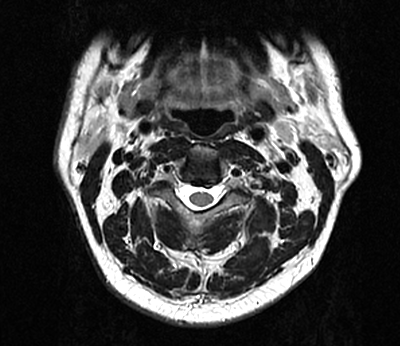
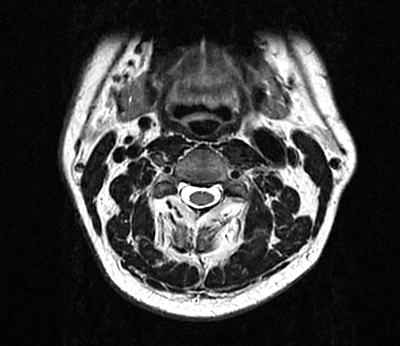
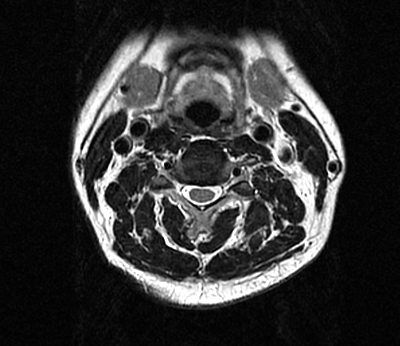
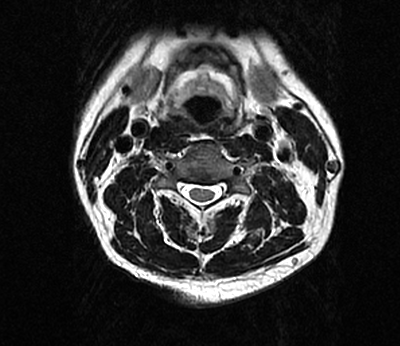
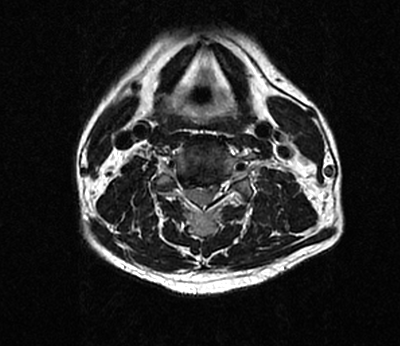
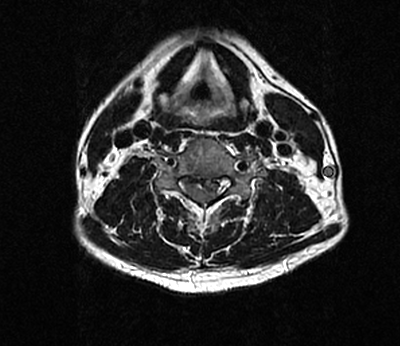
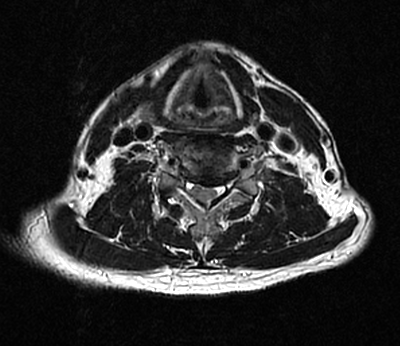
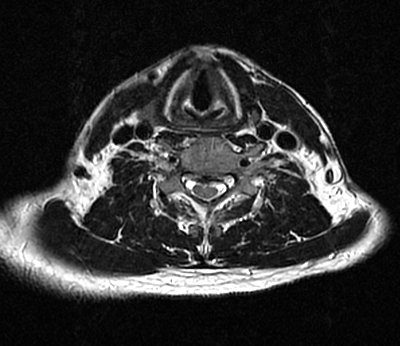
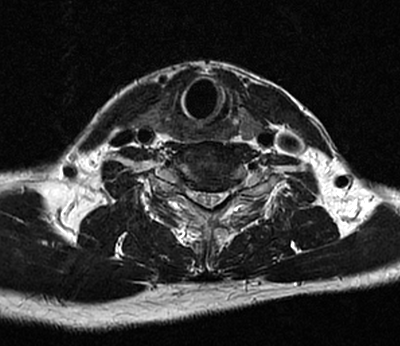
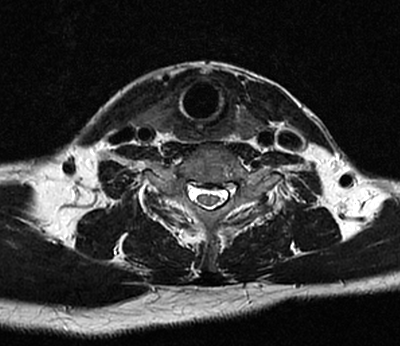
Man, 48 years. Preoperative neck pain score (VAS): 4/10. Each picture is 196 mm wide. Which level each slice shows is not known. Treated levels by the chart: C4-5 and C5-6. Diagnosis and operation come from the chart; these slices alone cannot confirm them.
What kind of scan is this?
This is a T2-weighted MRI in the axial plane of the neck.
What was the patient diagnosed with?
Cervical spondylotic myeloradiculopathy.
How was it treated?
The patient went on to anterior corpectomy and fusion.